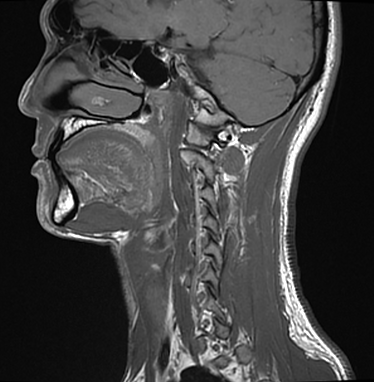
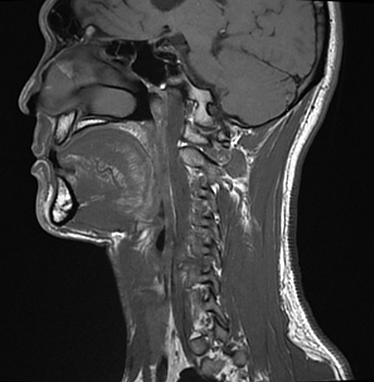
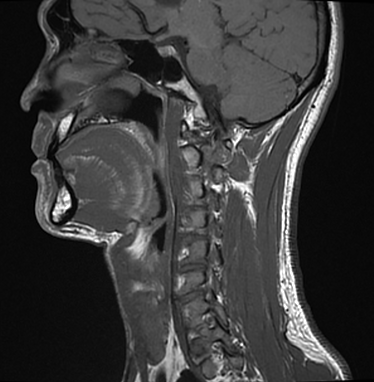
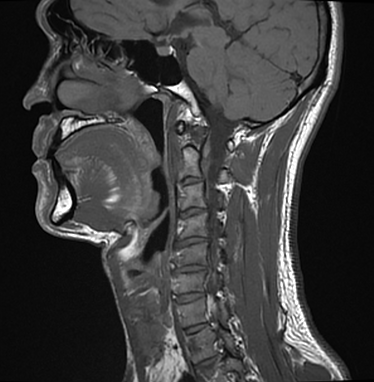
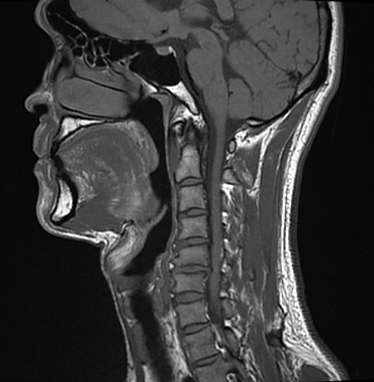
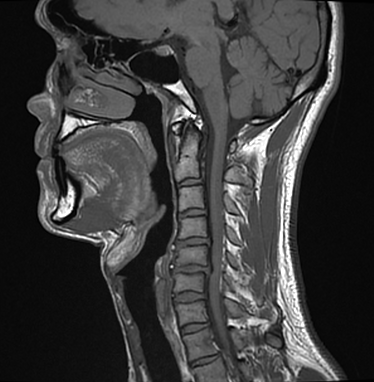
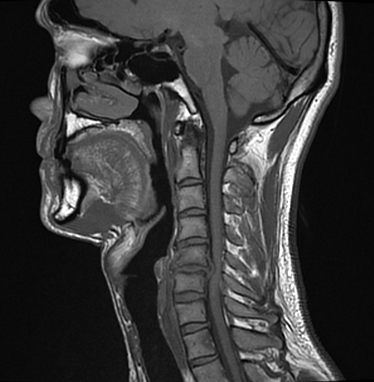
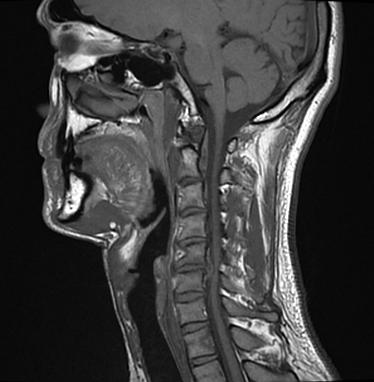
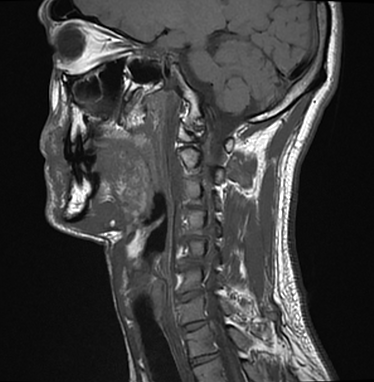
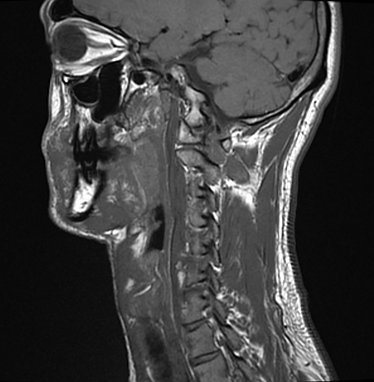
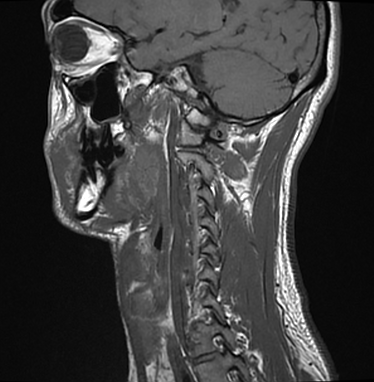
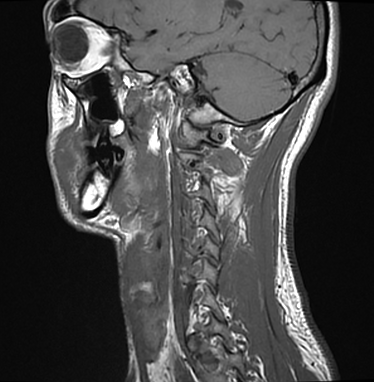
Images 1 to 12: T1-weighted MRI in the sagittal plane.
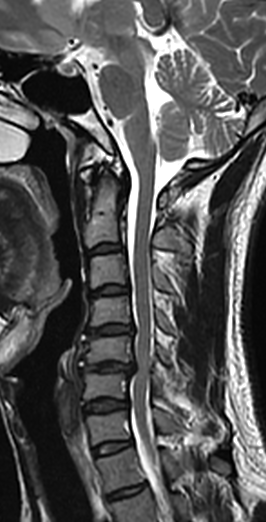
Image 13: sagittal T2 MRI.
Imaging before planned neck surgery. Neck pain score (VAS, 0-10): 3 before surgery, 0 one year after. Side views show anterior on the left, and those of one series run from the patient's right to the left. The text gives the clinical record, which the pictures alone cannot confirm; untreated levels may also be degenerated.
The clinical diagnosis was cervical spondylosis. One disc level was treated: C5/C6. The patient went on to anterior discectomy and fusion at C5/C6.